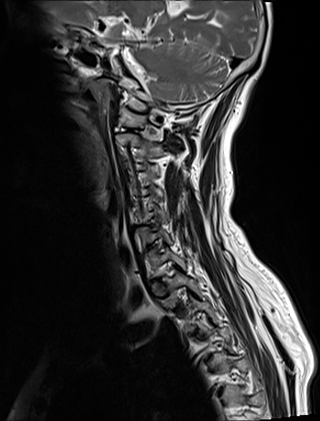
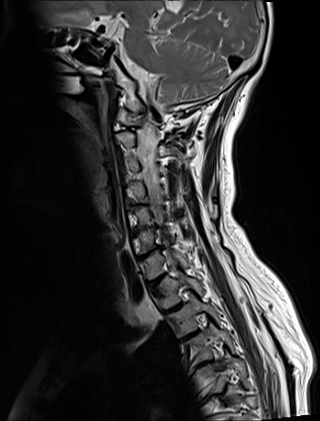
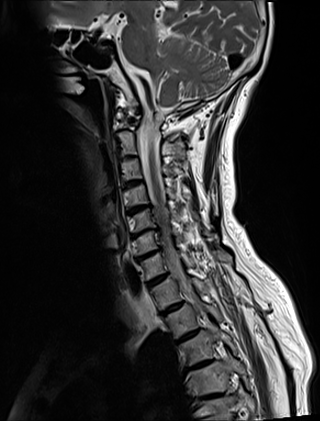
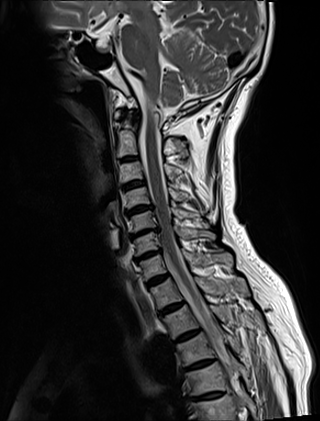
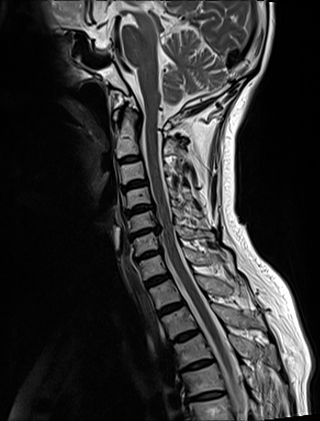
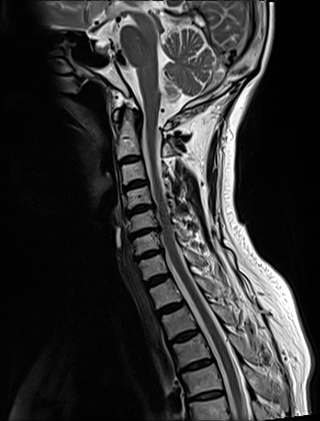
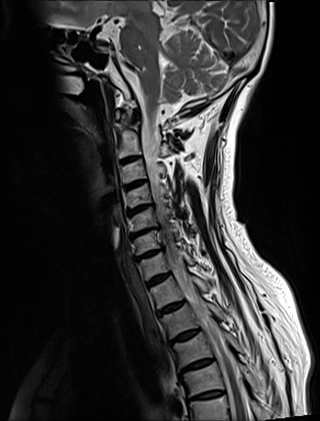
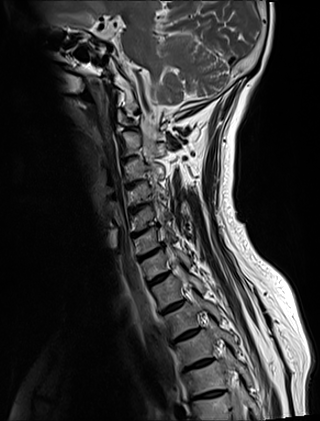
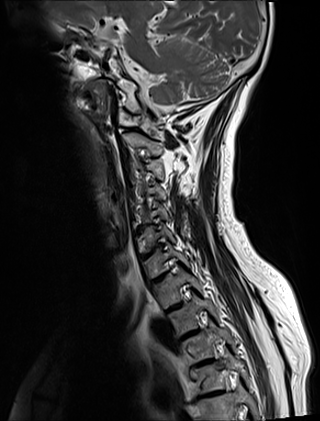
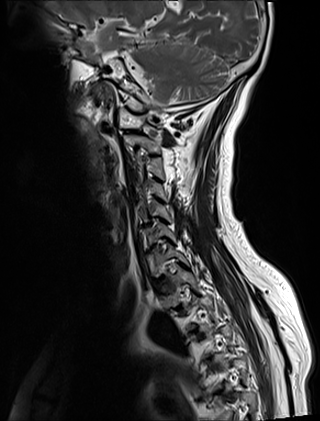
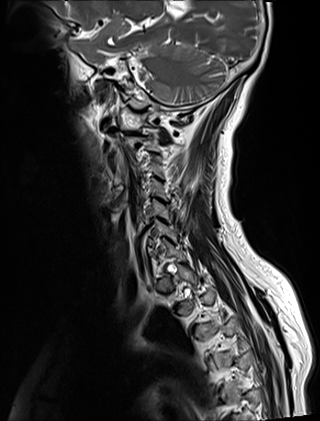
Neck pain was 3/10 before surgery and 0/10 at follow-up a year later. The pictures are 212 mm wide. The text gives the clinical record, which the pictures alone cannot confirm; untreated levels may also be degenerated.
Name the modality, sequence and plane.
Sagittal T2 MRI of the cervical spine.
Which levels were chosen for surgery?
C4-C5, C5-C6 and C6-C7.
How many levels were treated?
Three levels.
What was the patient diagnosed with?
Spondylosis of the cervical spine.
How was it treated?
Surgery was anterior cervical discectomy and fusion at C4-C5, C5-C6 and C6-C7.